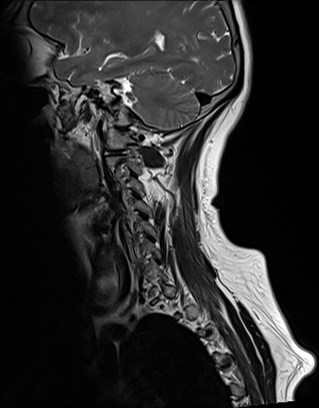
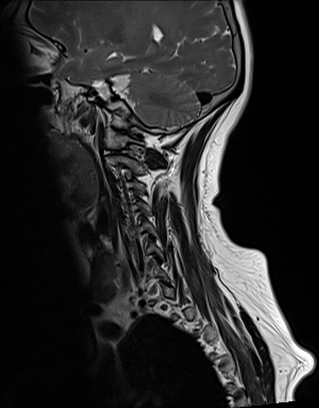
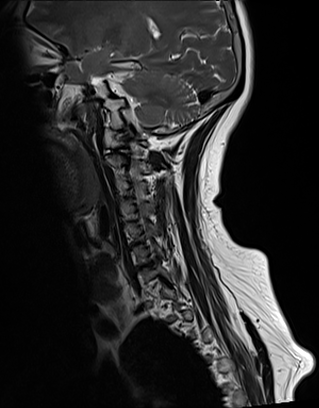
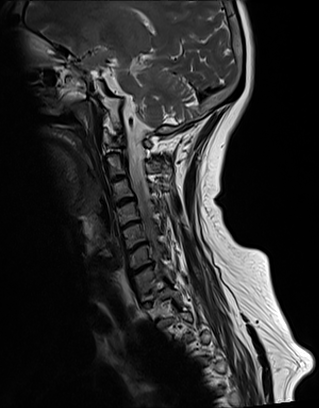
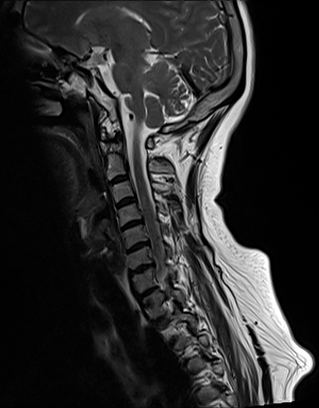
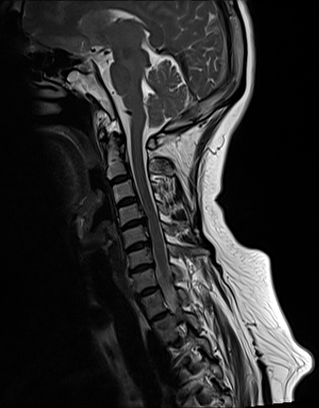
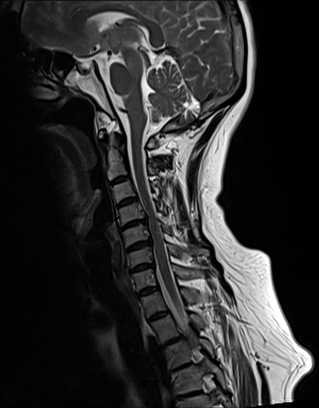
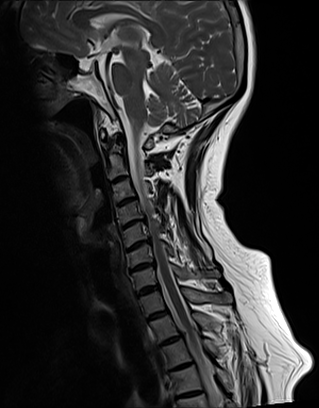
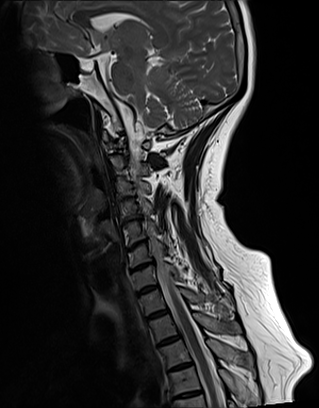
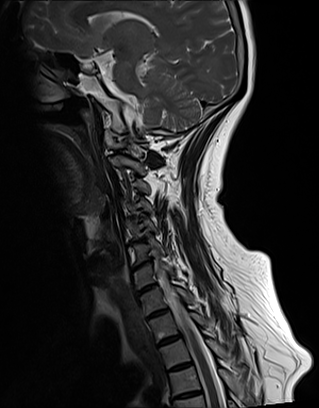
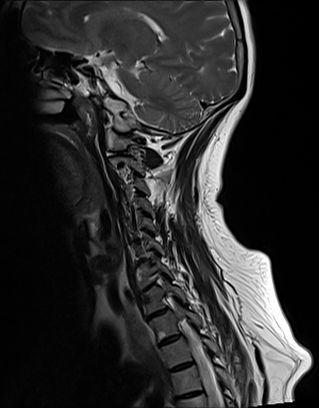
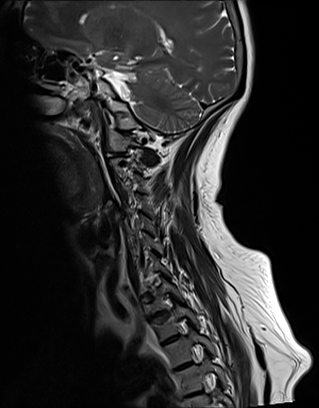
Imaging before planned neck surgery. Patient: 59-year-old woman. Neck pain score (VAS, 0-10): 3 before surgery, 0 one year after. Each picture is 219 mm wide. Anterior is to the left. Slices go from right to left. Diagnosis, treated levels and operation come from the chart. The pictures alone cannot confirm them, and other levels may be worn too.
Study: Cervical spine, sagittal T2 MRI.
Clinical diagnosis: spondylosis of the cervical spine. Two disc levels were treated: C4-C5 and C5-C6. Treatment: anterior cervical discectomy and fusion, C4-C5 and C5-C6.